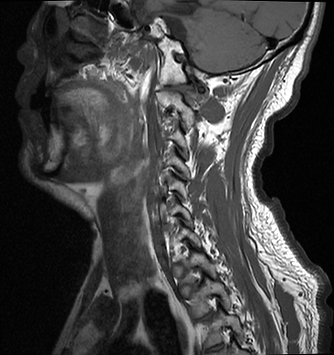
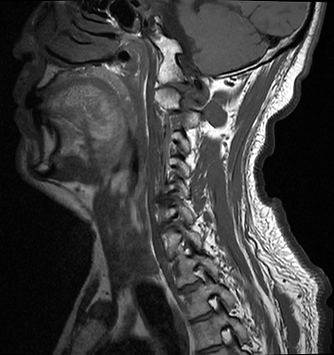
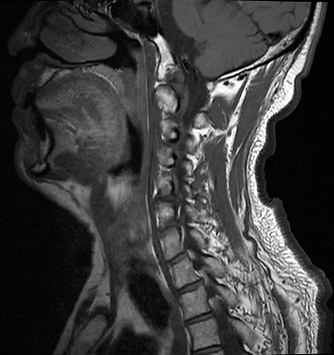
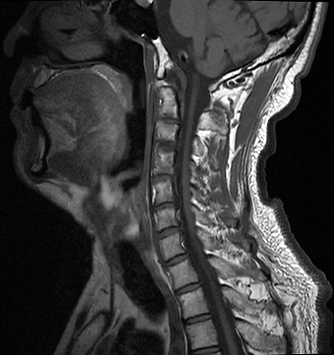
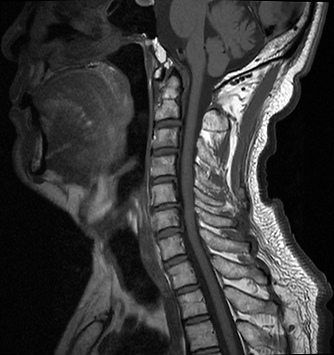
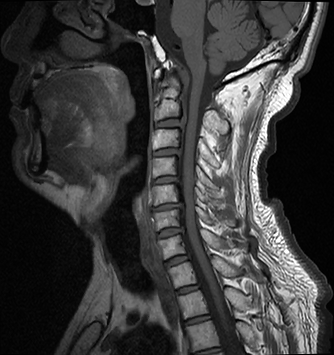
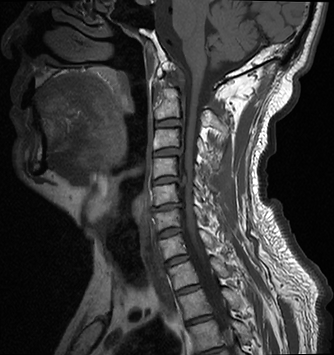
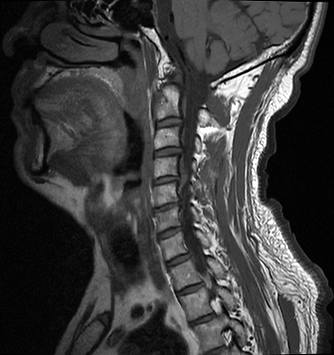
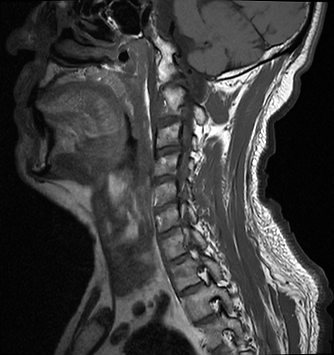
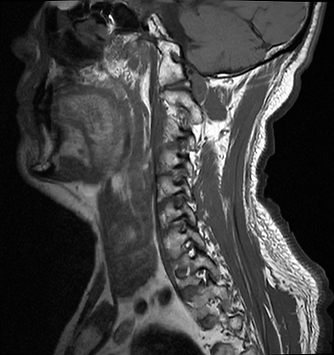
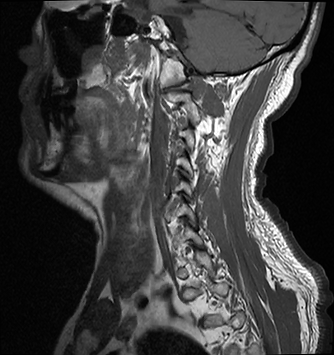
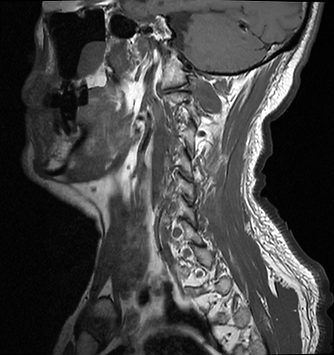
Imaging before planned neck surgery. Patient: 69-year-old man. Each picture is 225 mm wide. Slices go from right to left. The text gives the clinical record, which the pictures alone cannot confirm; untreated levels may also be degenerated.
Cervical spine, T1-weighted MRI in the sagittal plane. Diagnosis: symptomatic cervical spondylosis. Two disc levels were treated: C4-5 and C5-6. Surgery was ACDF at C4-5 and C5-6.